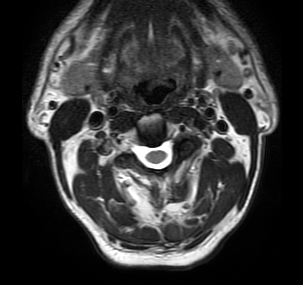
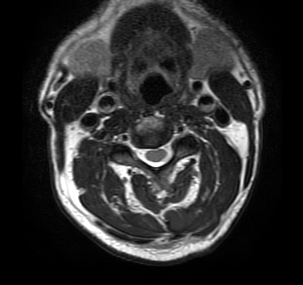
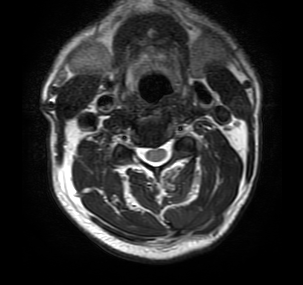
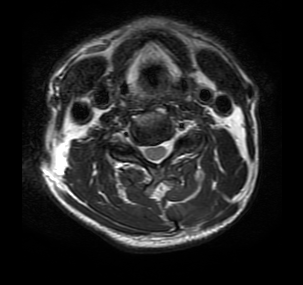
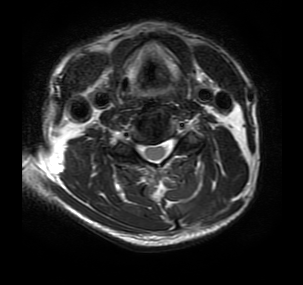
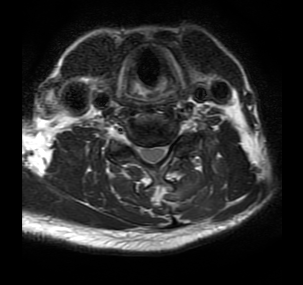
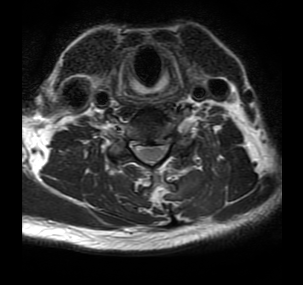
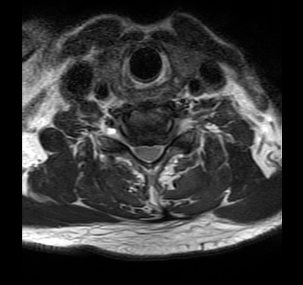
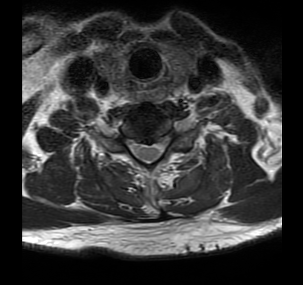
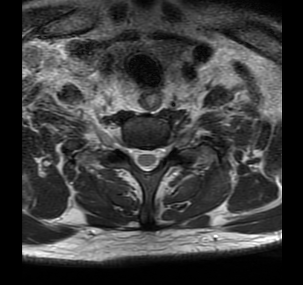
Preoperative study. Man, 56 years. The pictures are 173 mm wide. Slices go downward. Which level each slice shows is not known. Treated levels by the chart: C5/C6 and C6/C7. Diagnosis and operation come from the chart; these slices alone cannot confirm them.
This is a T2-weighted MRI in the axial plane of the neck. The patient has cervical spondylosis. Surgery was ACDF.